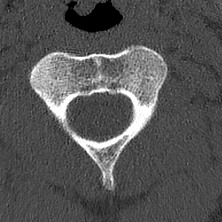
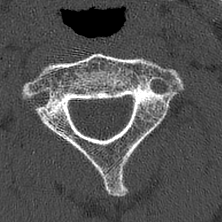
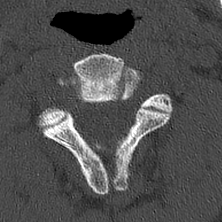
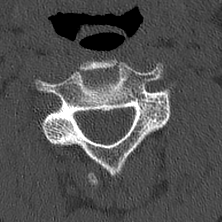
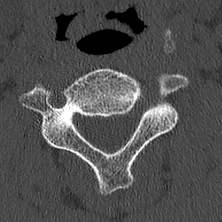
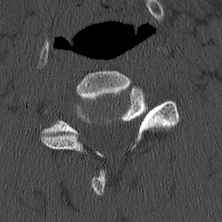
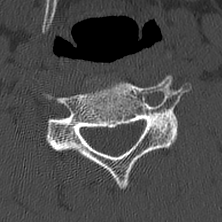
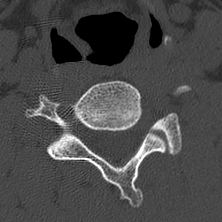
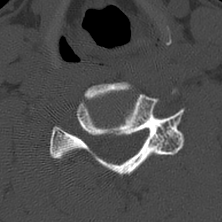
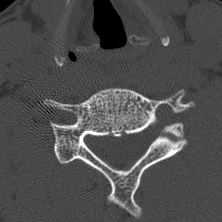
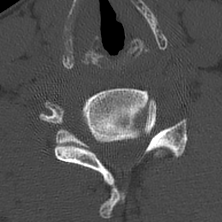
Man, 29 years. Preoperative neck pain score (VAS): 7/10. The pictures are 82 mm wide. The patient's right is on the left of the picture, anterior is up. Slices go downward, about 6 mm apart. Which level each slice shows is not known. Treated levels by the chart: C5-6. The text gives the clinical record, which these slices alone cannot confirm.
{"study": "axial CT in a bone window", "clinical_diagnosis": "mixed cervical spondylotic myelopathy and radiculopathy", "operation": "ACDF"}